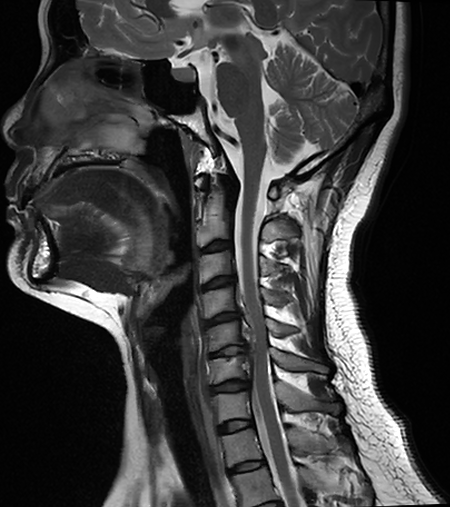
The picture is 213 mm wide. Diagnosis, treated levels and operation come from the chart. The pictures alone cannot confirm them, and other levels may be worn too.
- This is a sagittal T2 MRI of the neck.
- Diagnosis: cervical spondylosis.
- The treated levels are C4-5 and C5-6.
- Treatment: anterior cervical corpectomy and fusion (ACCF) of C5 (C4-5 and C5-6).